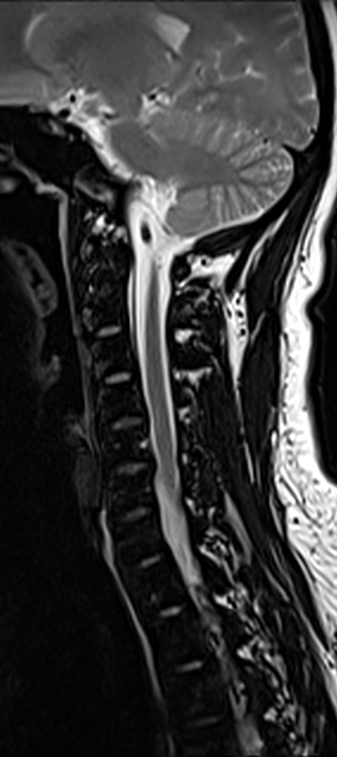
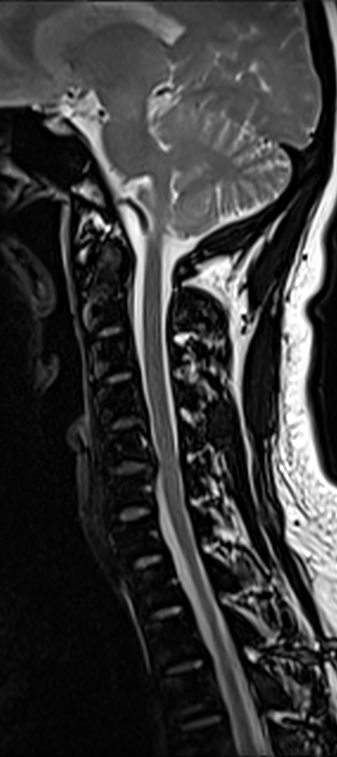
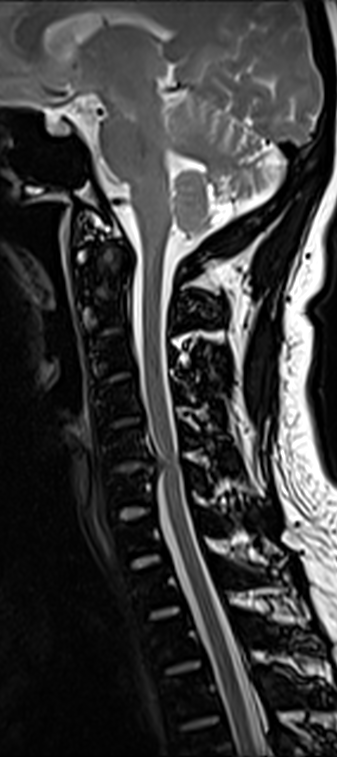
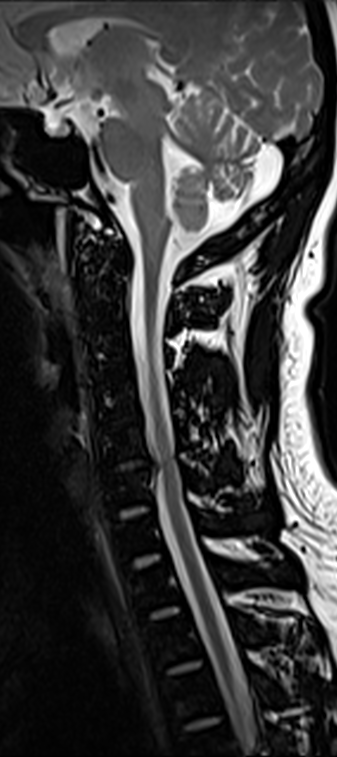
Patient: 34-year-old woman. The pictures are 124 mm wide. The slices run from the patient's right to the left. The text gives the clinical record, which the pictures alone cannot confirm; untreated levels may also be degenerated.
Cervical spine, sagittal T2-weighted MRI. Clinical diagnosis: symptomatic cervical spondylosis. The treated level is C5-6.